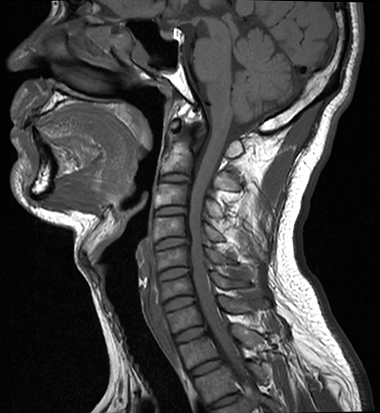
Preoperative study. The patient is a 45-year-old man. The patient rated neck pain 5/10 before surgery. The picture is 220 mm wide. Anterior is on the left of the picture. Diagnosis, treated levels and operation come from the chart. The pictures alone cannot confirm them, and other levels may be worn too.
Cervical spine, sagittal T1 MRI. Clinical diagnosis: cervical spondylosis. Surgery treated C3/C4, C4/C5 and C5/C6. Treatment: anterior cervical discectomy and fusion (ACDF), C3/C4, C4/C5 and C5/C6.